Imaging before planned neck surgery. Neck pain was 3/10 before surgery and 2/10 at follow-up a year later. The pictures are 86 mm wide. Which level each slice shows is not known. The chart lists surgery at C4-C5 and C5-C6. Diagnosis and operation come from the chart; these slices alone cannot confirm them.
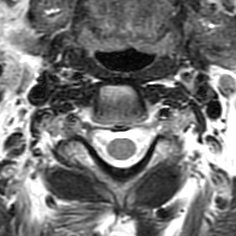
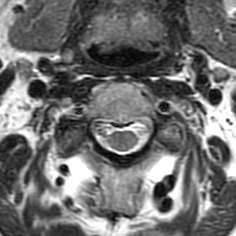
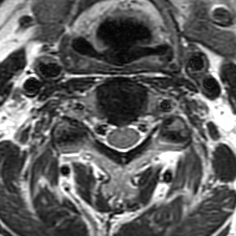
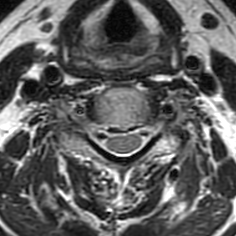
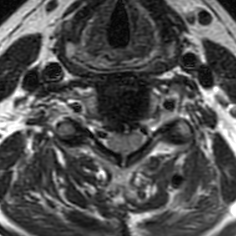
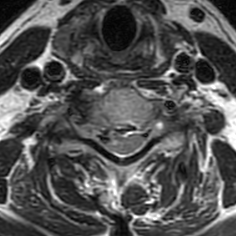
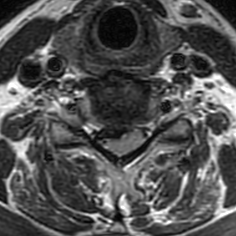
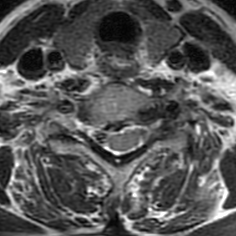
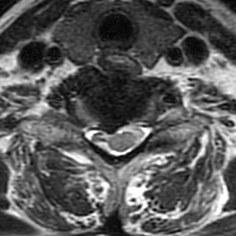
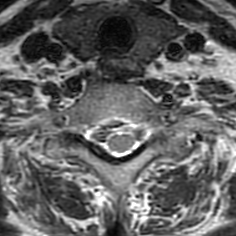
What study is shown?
Transverse T2 MRI of the cervical spine.
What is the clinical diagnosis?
Cervical spondylosis with both myelopathy and radiculopathy.
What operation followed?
The patient went on to anterior discectomy and fusion.